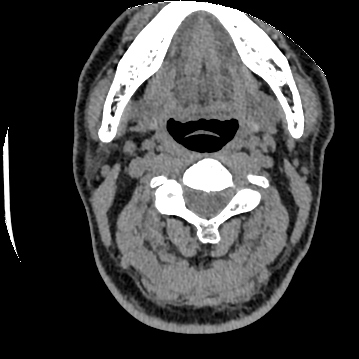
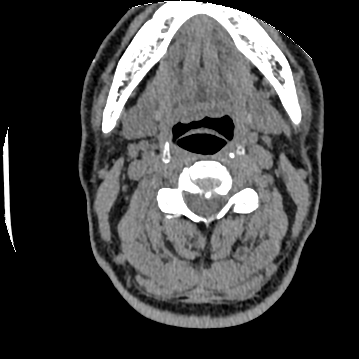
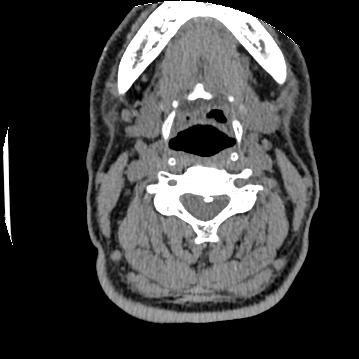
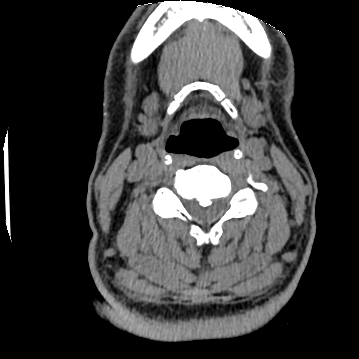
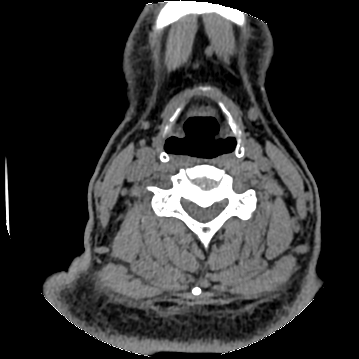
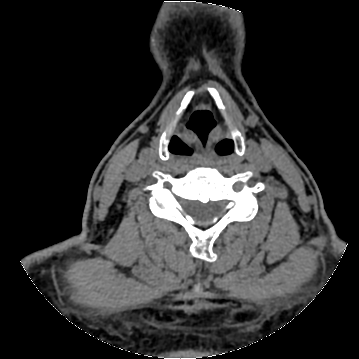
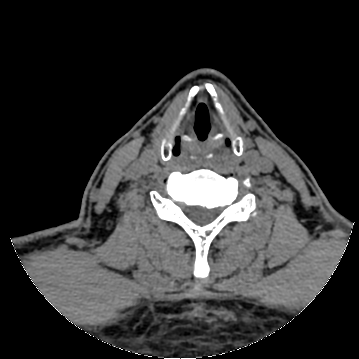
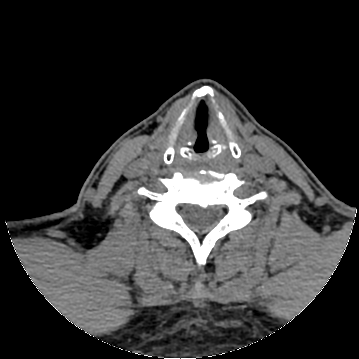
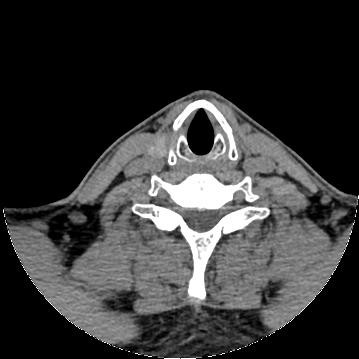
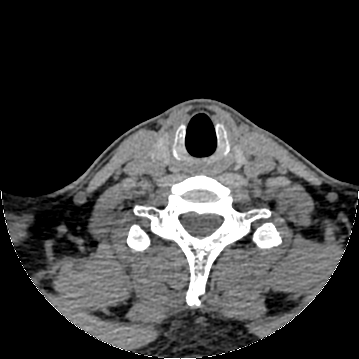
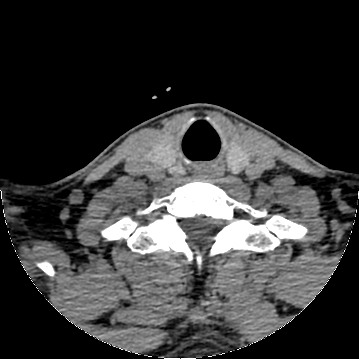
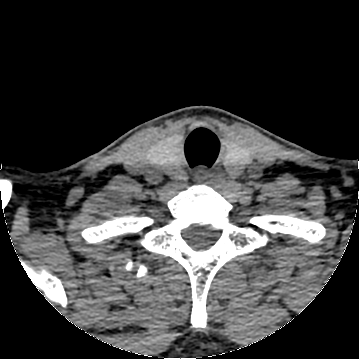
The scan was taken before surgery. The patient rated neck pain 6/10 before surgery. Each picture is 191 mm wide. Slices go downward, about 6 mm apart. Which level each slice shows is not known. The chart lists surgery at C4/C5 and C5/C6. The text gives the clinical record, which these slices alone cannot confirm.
This is a transverse CT of the neck. Diagnosis: cervical spondylosis.